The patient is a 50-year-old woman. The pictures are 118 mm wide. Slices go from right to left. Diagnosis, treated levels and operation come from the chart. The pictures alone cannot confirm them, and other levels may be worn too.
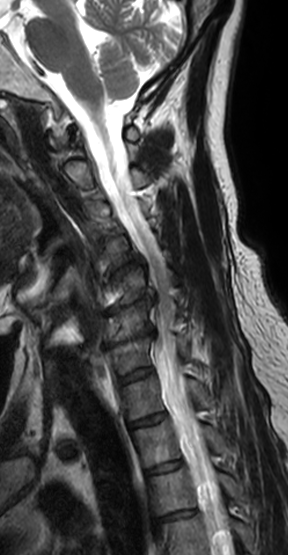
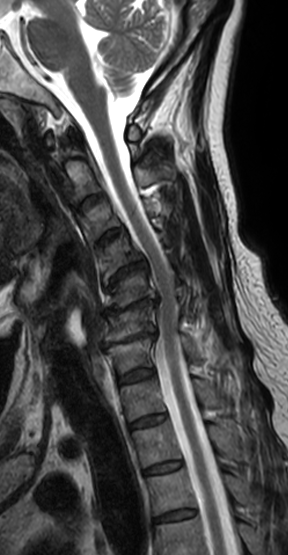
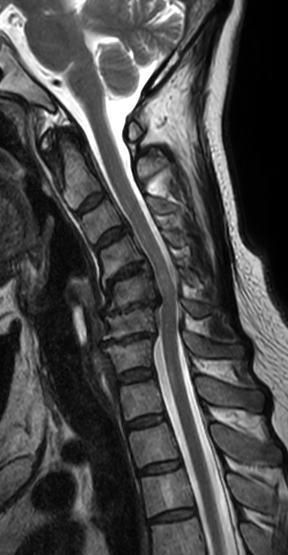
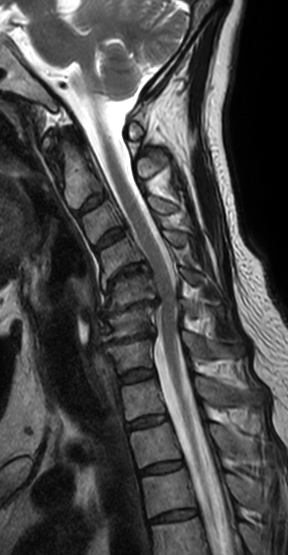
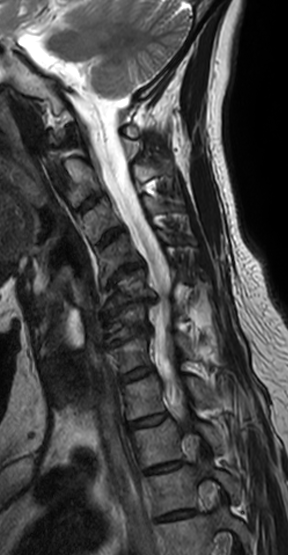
Cervical spine, sagittal T2 MRI. Clinical diagnosis: spondylosis of the cervical spine. Surgery treated C4-C5 and C5-C6. Treatment: anterior cervical corpectomy and fusion (ACCF) of C5 (C4-C5 and C5-C6).